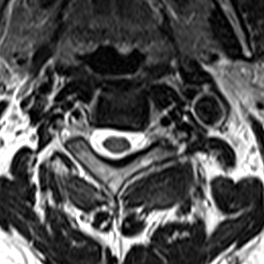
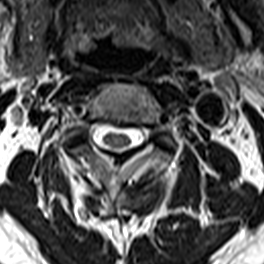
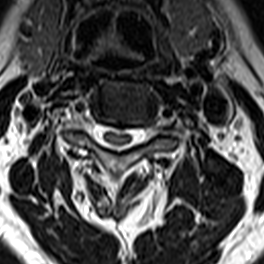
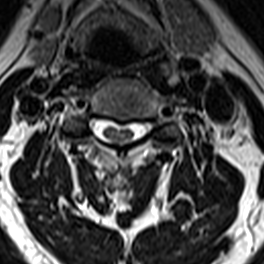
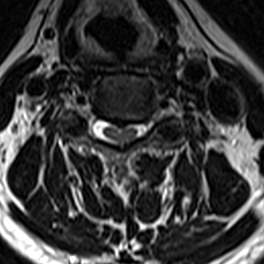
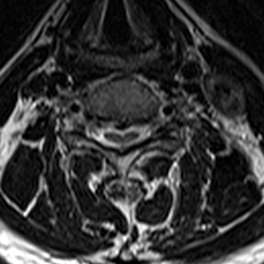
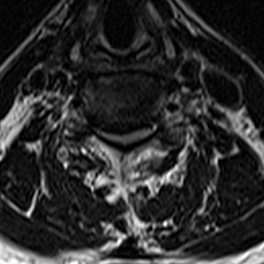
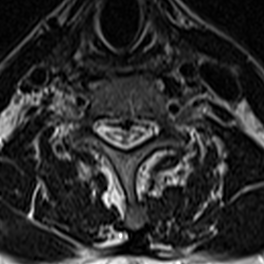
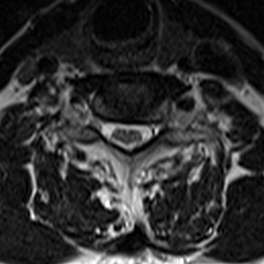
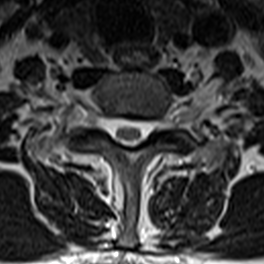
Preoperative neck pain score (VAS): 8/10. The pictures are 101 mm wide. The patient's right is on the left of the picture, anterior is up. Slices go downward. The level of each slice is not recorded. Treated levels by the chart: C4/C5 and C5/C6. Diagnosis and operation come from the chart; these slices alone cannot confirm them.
- This is a transverse T2 MRI of the neck.
- The clinical diagnosis was spondylosis of the cervical spine.
- Treatment: anterior corpectomy and fusion.